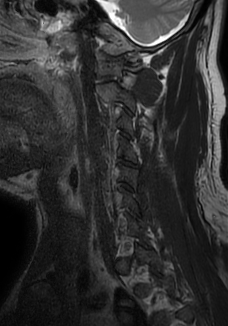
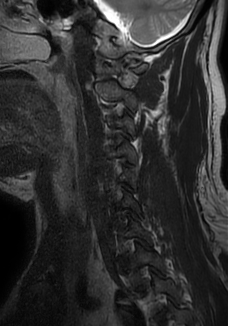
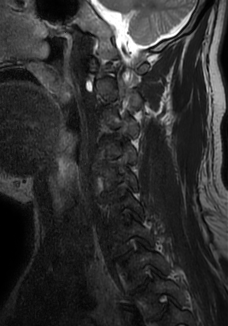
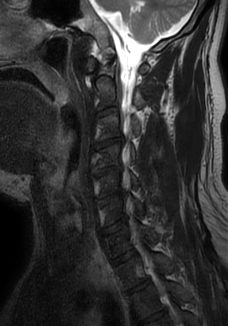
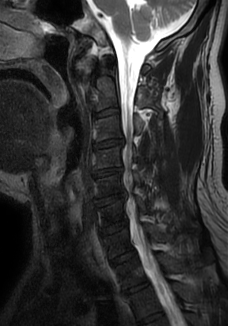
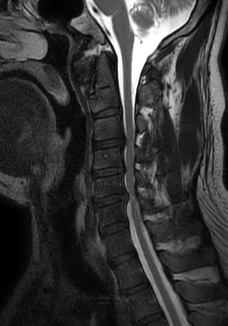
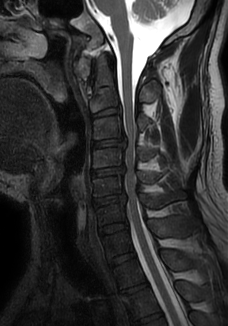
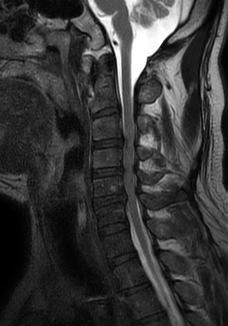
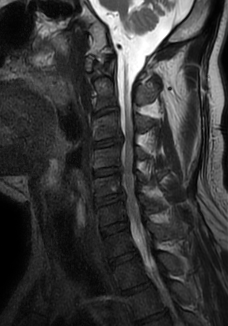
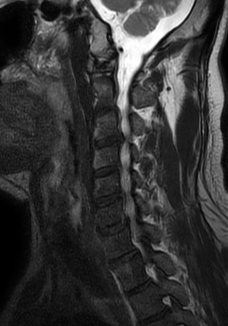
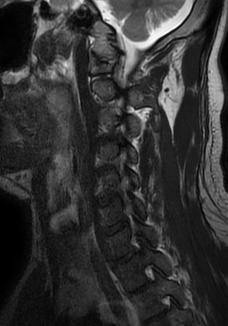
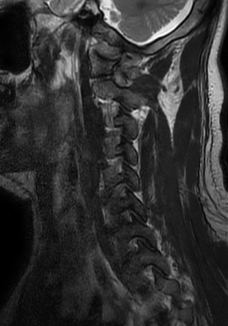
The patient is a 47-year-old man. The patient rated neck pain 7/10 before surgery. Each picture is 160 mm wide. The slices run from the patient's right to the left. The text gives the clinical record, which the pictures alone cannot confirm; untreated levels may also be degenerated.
Study: T2-weighted MRI in the sagittal plane of the cervical spine.
The patient has spondylosis of the cervical spine. Surgery treated C3/C4, C4/C5 and C5/C6. Treatment: anterior discectomy and fusion, C3/C4, C4/C5 and C5/C6.